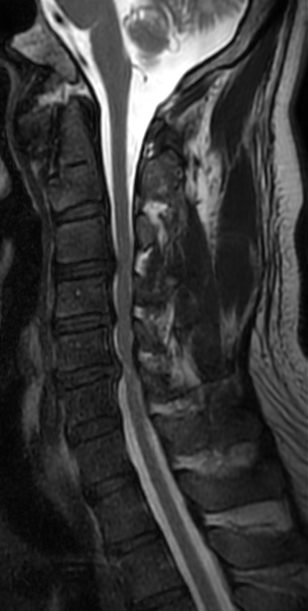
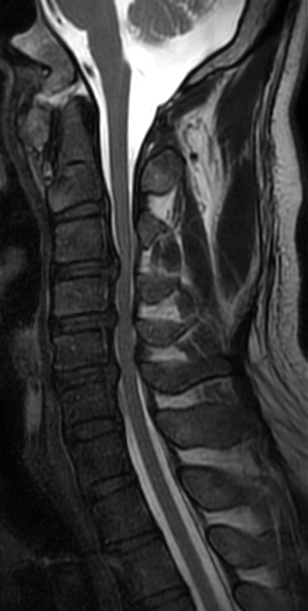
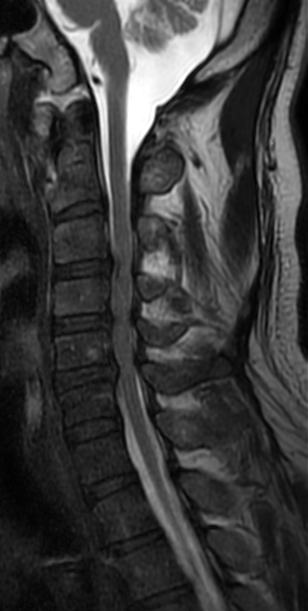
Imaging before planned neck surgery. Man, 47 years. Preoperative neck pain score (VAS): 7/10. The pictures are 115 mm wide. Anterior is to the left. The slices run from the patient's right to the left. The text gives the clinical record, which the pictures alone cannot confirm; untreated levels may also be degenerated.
{"study": "sagittal T2-weighted MRI", "clinical_diagnosis": "cervical spondylosis", "levels": ["C3-4", "C4-5", "C5-6"], "operation": "anterior cervical discectomy and fusion"}